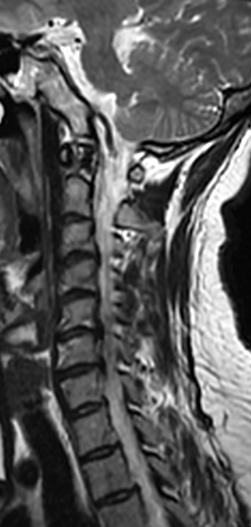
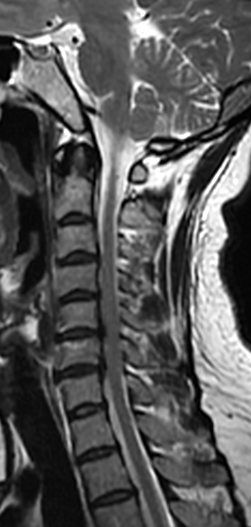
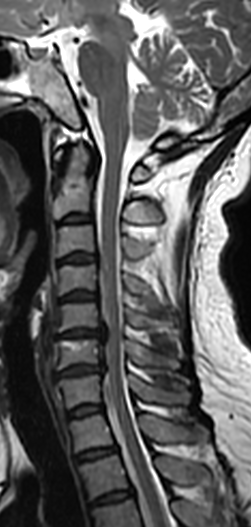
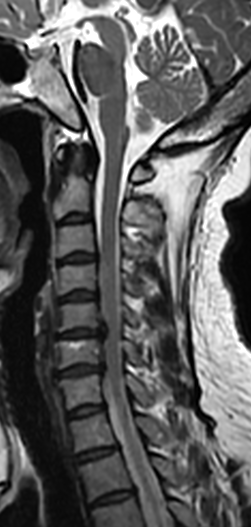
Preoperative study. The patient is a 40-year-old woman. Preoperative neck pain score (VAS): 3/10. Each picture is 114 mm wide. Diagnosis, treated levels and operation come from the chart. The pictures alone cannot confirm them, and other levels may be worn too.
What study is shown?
Sagittal T2 MRI of the cervical spine.
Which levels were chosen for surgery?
C5-C6 and C6-C7.
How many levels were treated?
Two levels.
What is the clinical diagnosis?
Cervical spondylosis.
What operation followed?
Treatment: ACDF, C5-C6 and C6-C7.